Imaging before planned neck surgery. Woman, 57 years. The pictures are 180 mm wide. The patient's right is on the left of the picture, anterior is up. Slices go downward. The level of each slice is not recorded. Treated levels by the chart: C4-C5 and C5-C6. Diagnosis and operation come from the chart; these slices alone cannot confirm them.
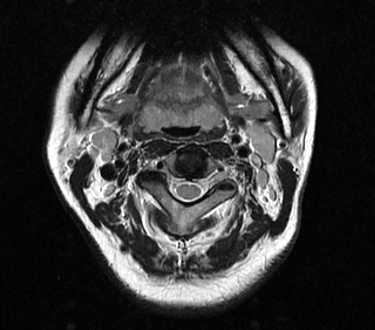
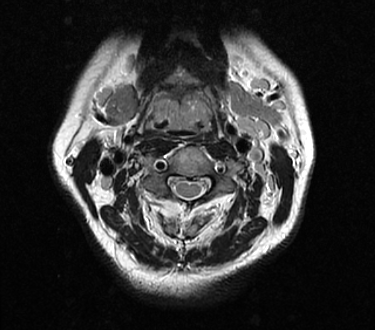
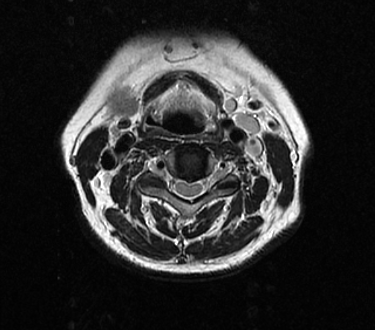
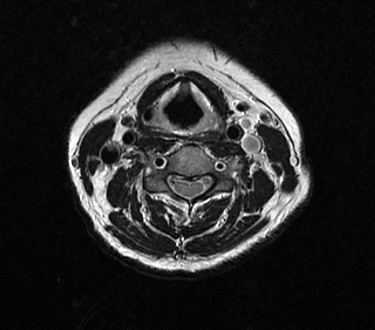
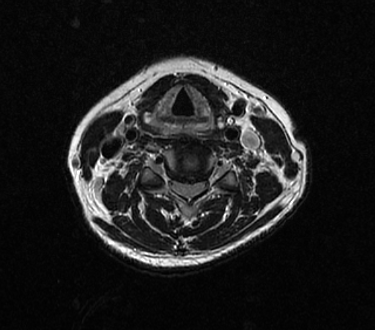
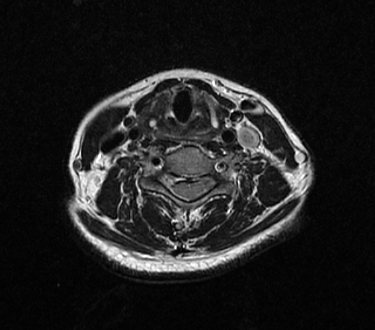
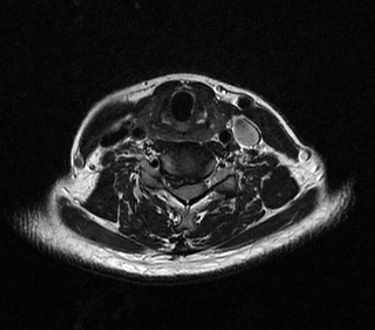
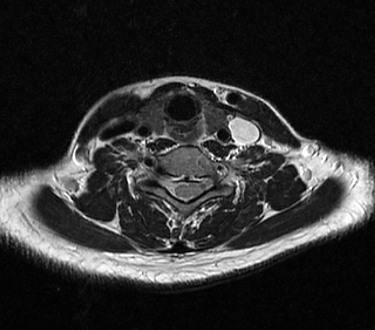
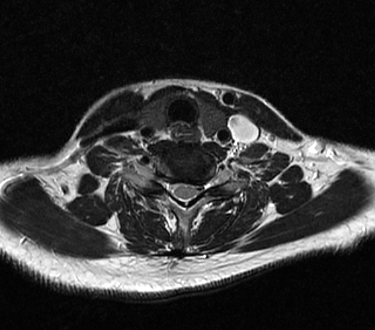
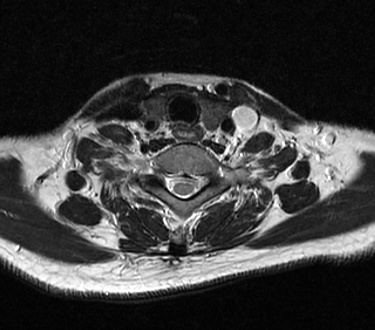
Study: Axial T2-weighted MRI of the cervical spine.
The patient has cervical spondylosis. The patient went on to anterior discectomy and fusion.